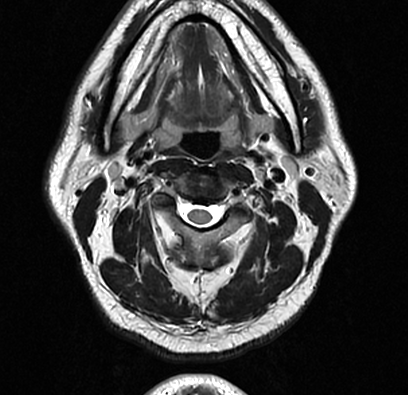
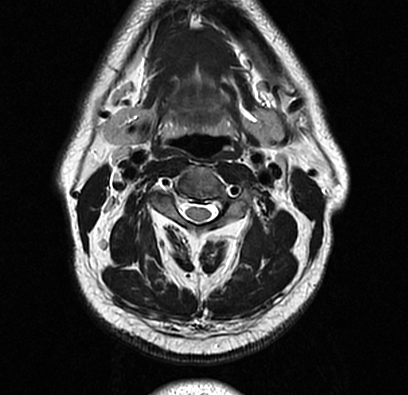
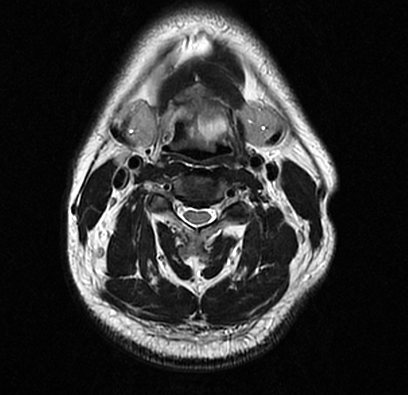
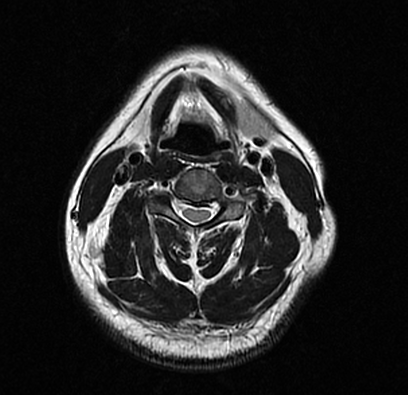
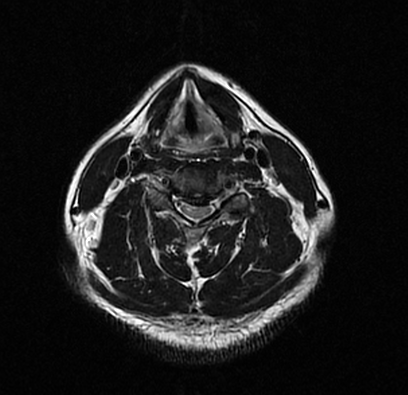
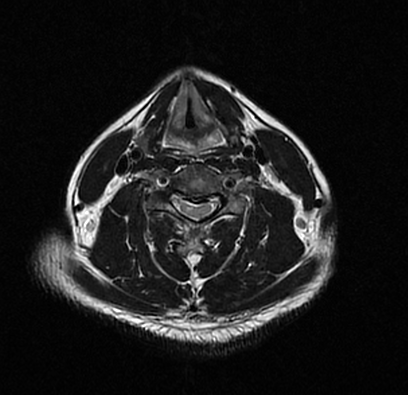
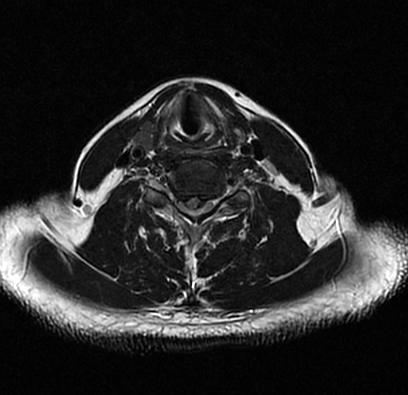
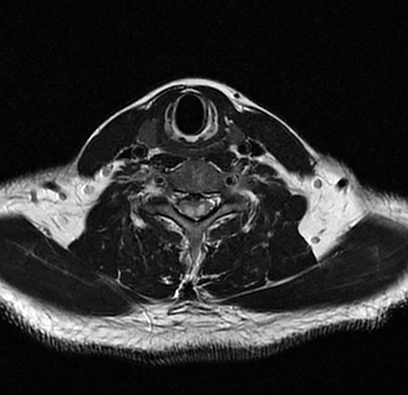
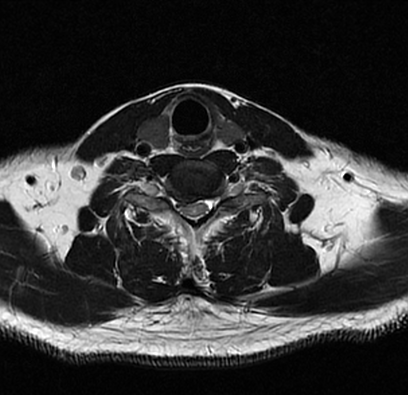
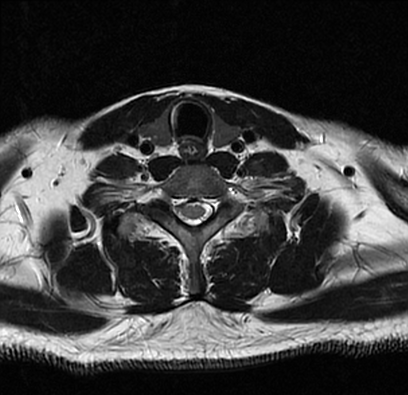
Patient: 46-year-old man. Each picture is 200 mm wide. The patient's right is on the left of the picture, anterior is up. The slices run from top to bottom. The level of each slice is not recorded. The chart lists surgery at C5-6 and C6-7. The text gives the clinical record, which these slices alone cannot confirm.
Study: Cervical spine, T2-weighted MRI in the axial plane.
Clinical diagnosis: cervical spondylosis. Surgery was anterior cervical discectomy and fusion.